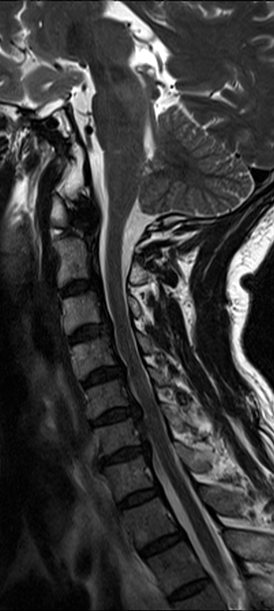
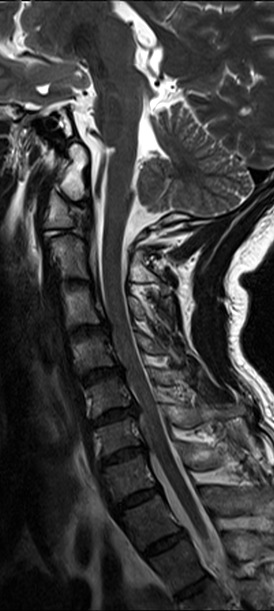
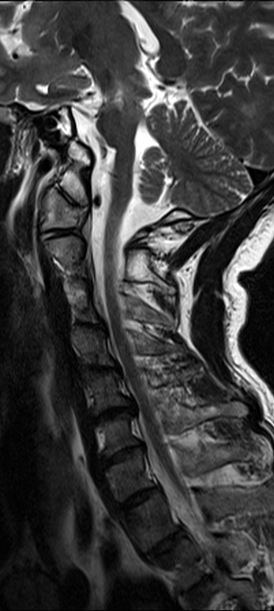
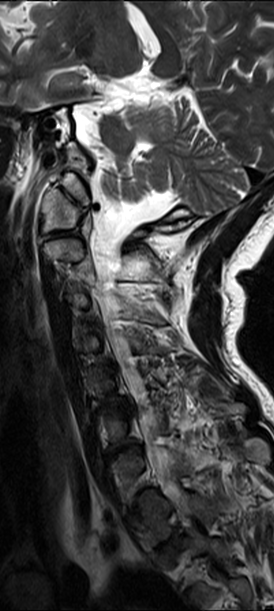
Images 1 to 4: sagittal T2 MRI.
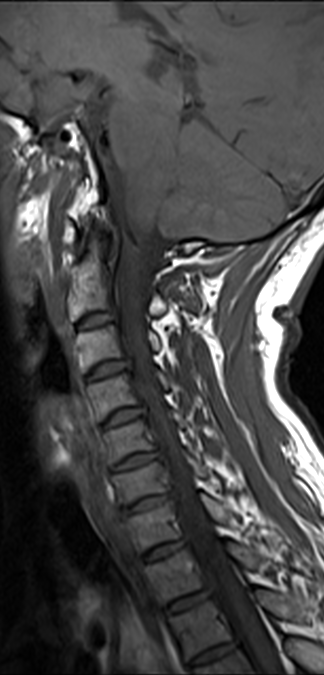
Image 5: sagittal T1-weighted MRI.
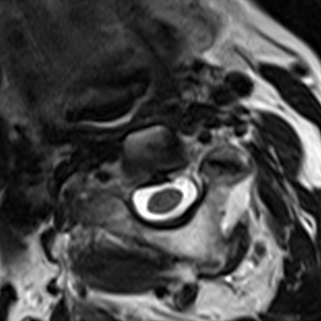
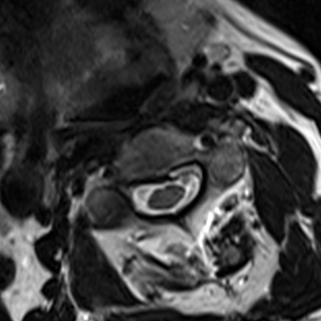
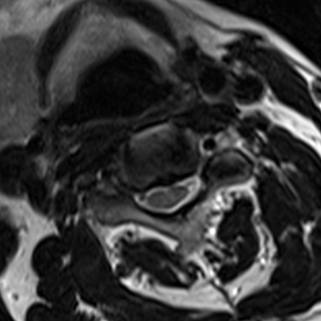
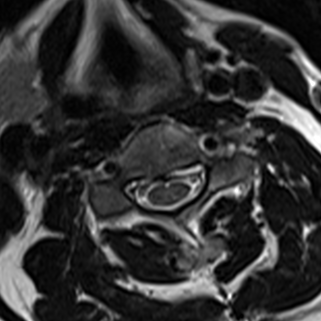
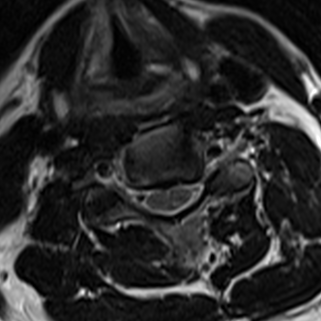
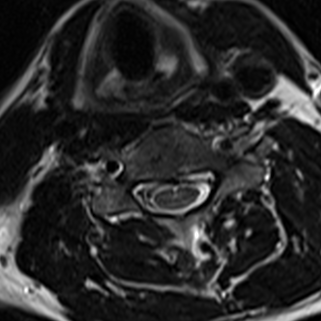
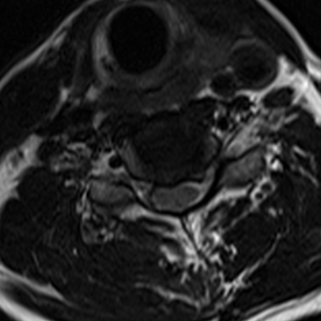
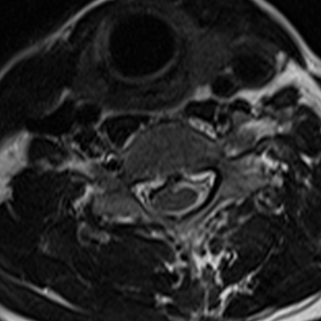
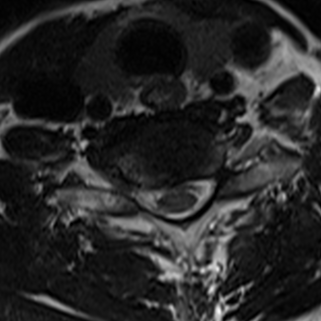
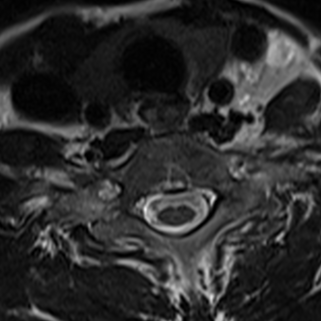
Images 6 to 15: transverse T2 MRI.
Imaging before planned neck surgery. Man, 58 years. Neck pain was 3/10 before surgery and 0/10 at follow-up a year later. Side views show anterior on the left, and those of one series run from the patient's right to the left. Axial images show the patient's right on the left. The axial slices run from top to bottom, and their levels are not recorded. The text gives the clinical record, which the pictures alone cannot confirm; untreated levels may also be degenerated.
{"study": "cervical spine", "clinical_diagnosis": "symptomatic cervical spondylosis", "levels": ["C5-6", "C6-7"], "operation": "ACDF"}